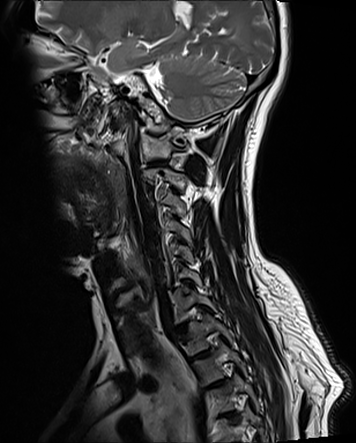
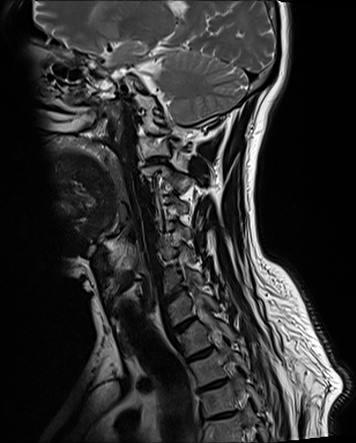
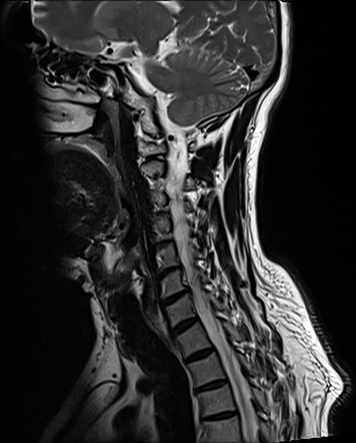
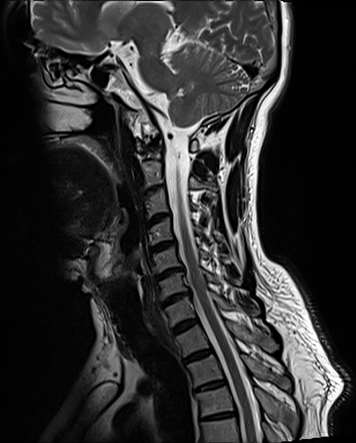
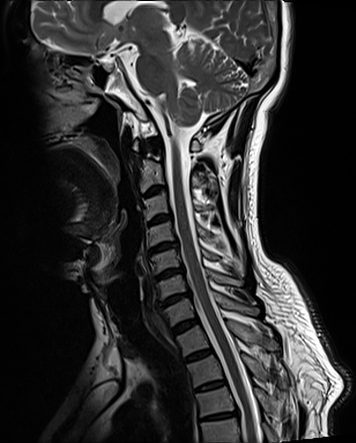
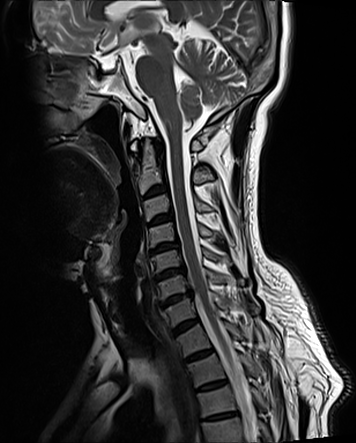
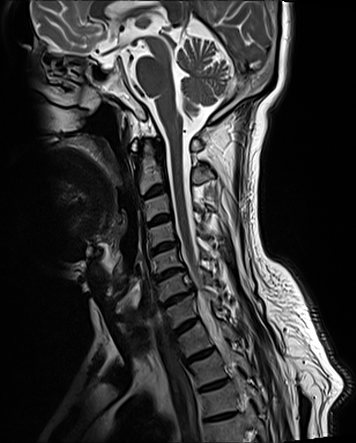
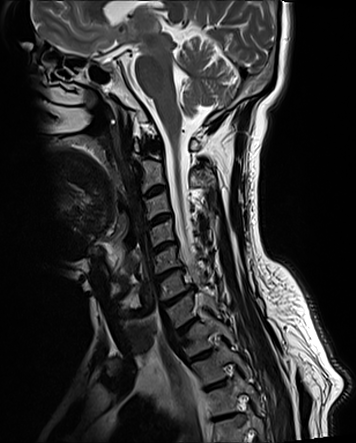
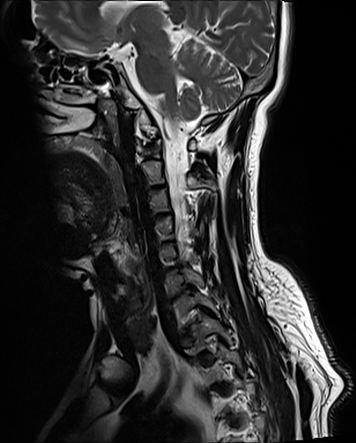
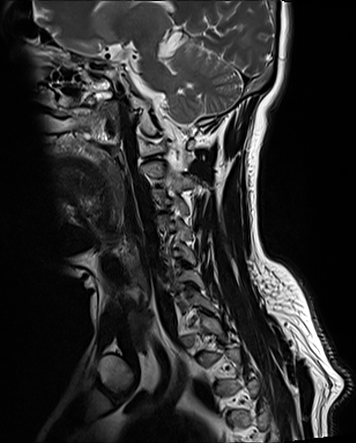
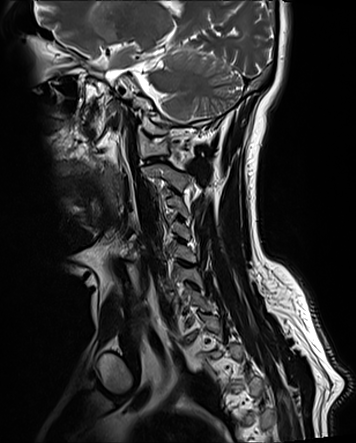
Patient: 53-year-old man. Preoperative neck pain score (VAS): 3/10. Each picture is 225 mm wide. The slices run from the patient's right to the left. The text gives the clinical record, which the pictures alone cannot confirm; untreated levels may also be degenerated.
This is a T2-weighted MRI in the sagittal plane of the neck. The clinical diagnosis was cervical spondylosis. Two disc levels were treated: C5-C6 and C6-C7.